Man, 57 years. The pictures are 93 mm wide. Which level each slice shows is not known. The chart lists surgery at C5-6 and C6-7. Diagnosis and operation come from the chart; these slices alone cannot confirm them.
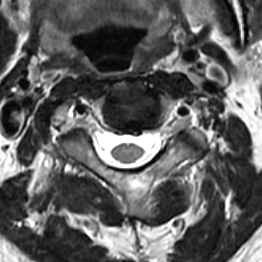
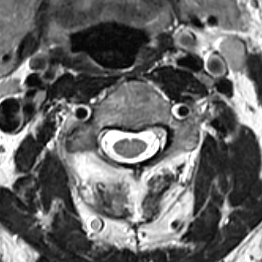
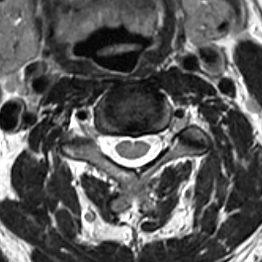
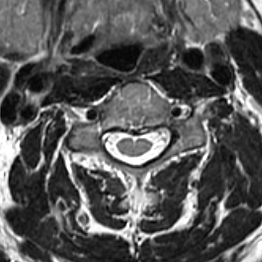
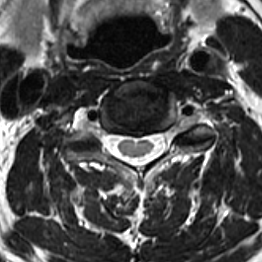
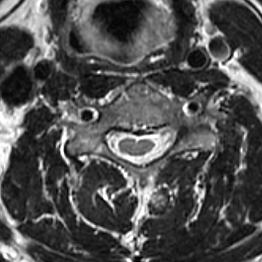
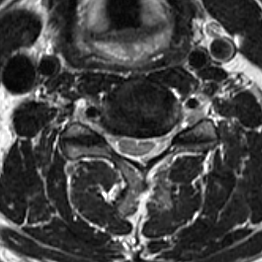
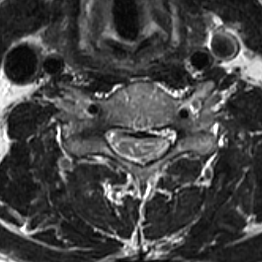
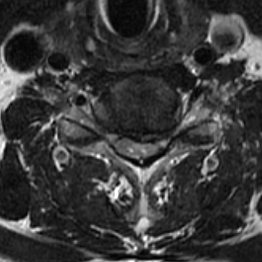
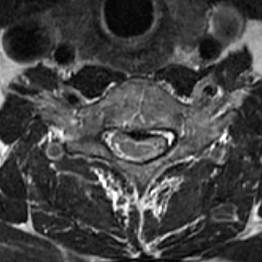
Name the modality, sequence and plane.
Cervical spine, T2-weighted MRI in the axial plane.
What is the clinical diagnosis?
Symptomatic cervical spondylosis.
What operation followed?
The patient went on to anterior cervical discectomy and fusion (ACDF).